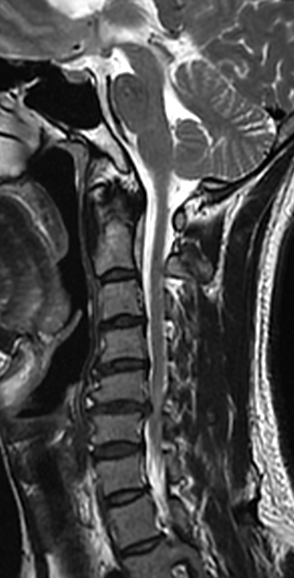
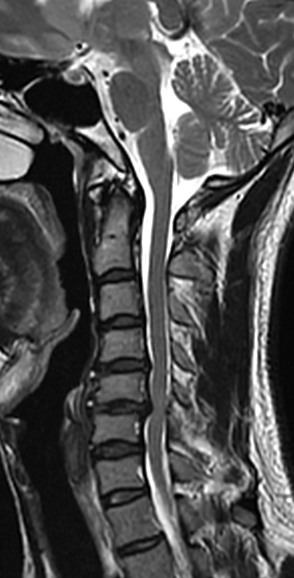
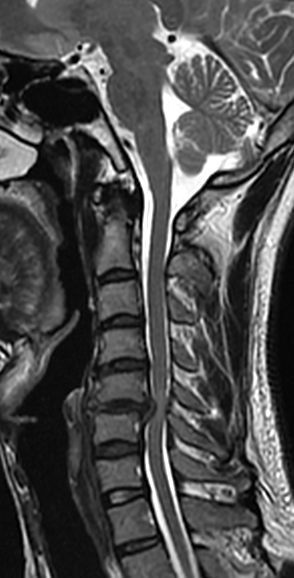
Images 1 to 3: T2-weighted MRI in the sagittal plane.
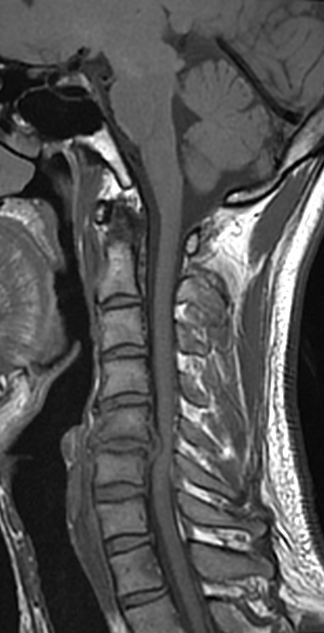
Image 4: sagittal T1 MRI.
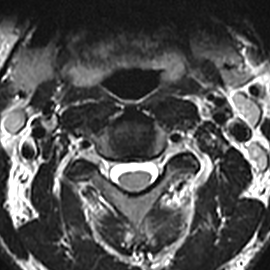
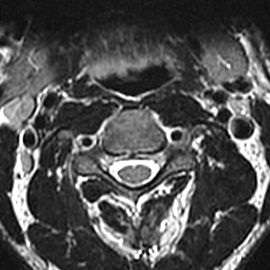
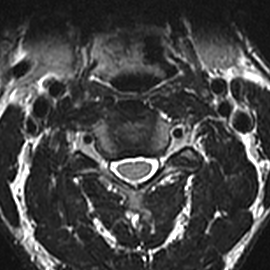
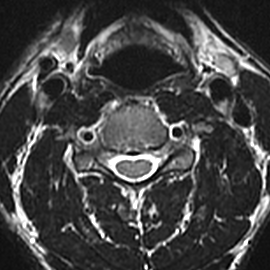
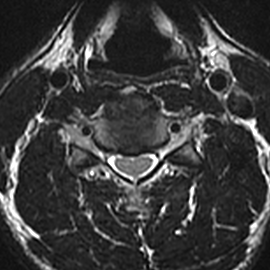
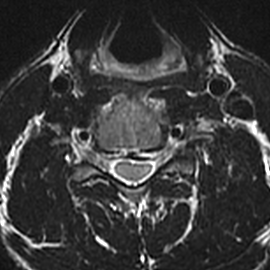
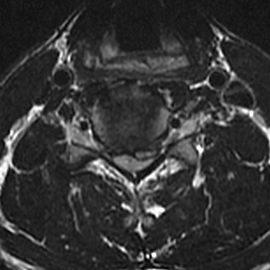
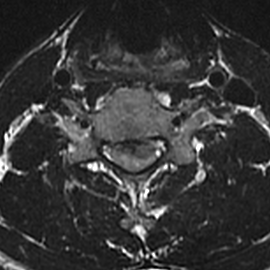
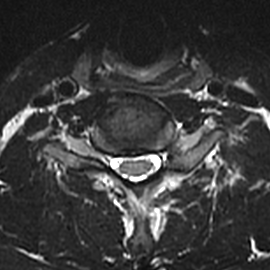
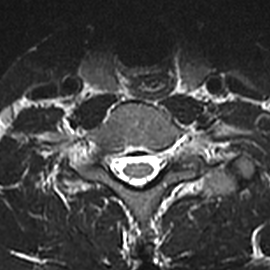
Images 5 to 14: transverse T2 MRI.
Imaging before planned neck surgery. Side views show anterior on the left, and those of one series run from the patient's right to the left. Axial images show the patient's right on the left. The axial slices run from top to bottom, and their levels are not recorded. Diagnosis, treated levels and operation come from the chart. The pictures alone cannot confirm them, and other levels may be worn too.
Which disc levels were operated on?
C5/C6.
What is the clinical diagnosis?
Symptomatic cervical spondylosis.
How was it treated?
Treatment: anterior cervical discectomy and fusion (ACDF), C5/C6.